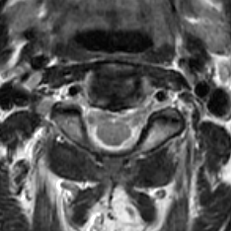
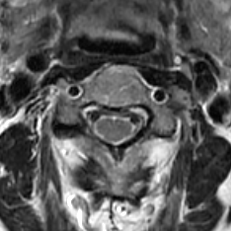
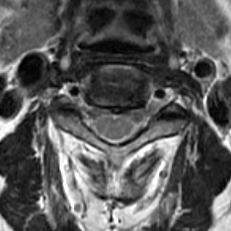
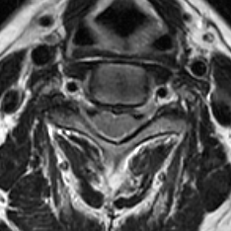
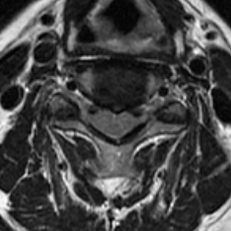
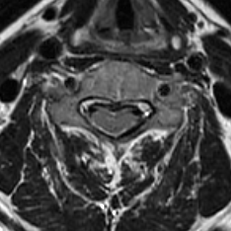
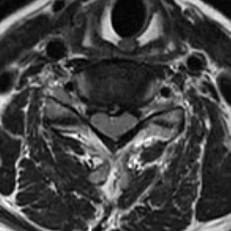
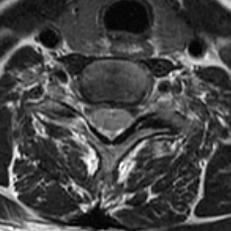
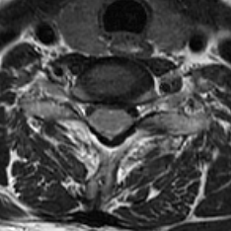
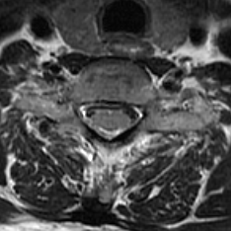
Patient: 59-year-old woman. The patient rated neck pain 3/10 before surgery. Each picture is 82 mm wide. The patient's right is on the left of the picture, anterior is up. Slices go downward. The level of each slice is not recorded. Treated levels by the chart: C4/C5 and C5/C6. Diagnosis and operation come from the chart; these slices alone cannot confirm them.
T2-weighted MRI in the axial plane of the cervical spine. The patient has spondylosis of the cervical spine.